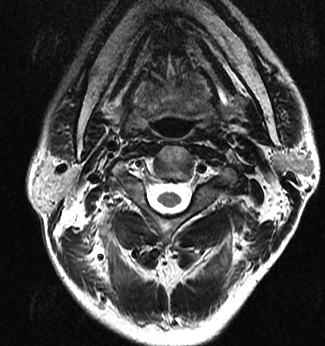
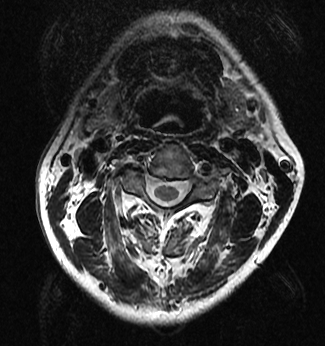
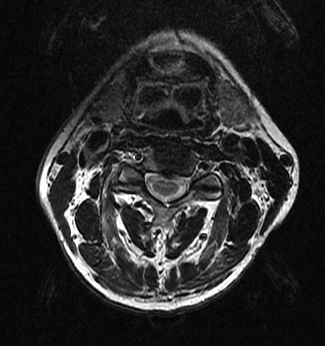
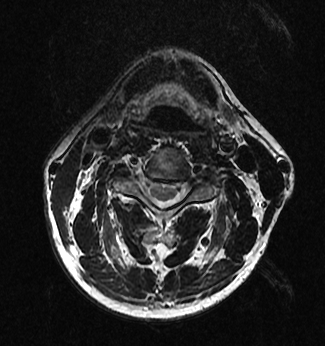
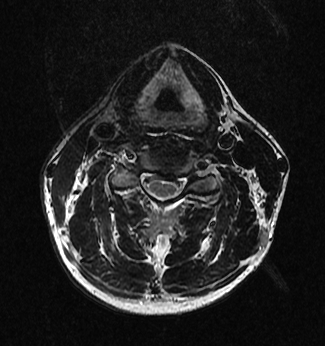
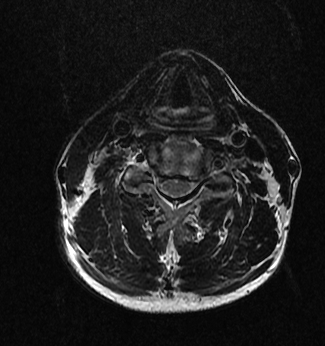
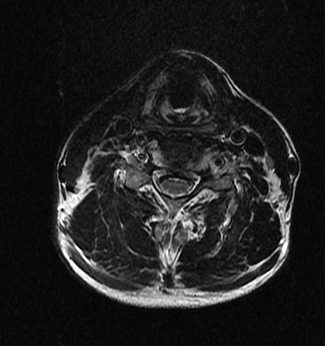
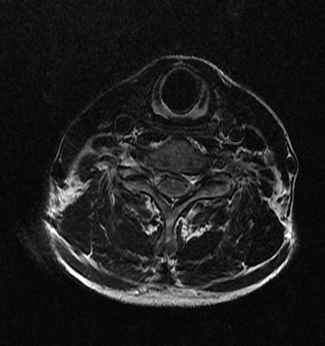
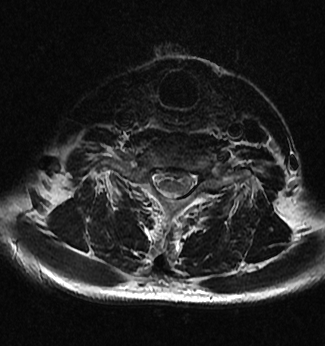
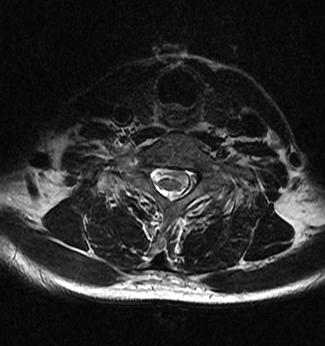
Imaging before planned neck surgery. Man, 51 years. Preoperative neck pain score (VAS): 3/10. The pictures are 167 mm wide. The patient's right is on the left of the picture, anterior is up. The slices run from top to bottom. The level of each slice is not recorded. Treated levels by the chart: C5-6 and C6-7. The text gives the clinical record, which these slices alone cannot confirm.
T2-weighted MRI in the axial plane of the cervical spine. Clinical diagnosis: symptomatic cervical spondylosis.